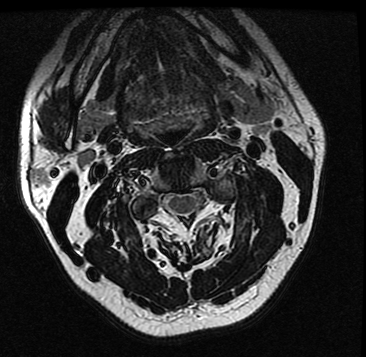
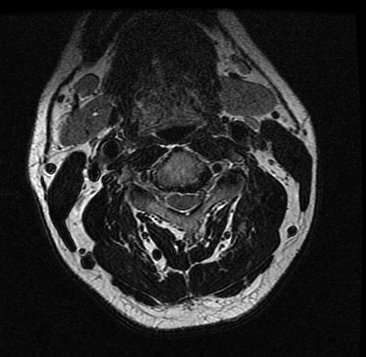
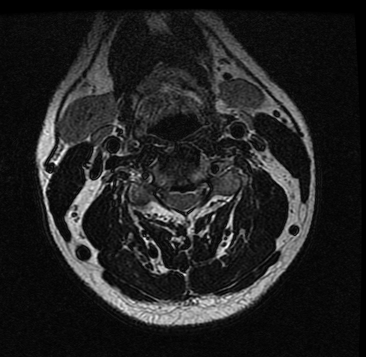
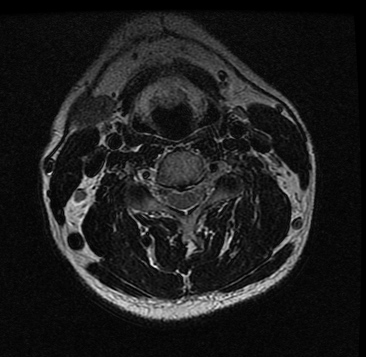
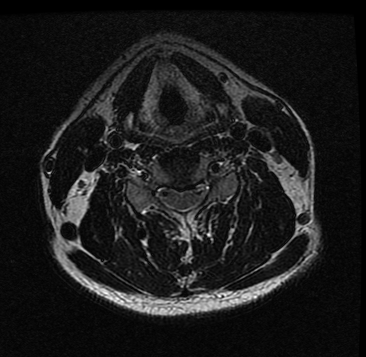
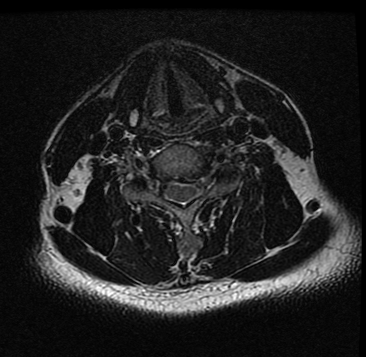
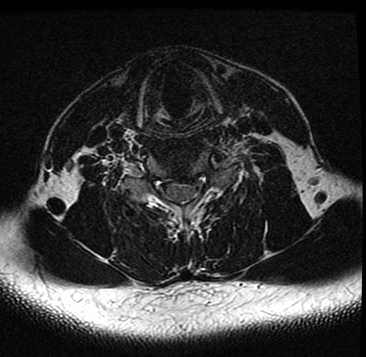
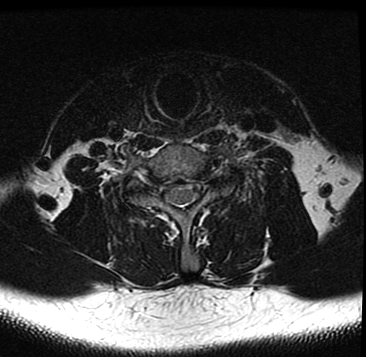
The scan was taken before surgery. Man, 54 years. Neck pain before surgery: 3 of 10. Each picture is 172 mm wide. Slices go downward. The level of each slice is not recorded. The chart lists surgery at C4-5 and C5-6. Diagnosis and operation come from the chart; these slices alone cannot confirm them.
Study: This is an axial T2-weighted MRI of the neck.
Clinical diagnosis: cervical spondylosis. Treatment: anterior cervical discectomy and fusion (ACDF).